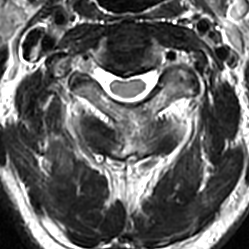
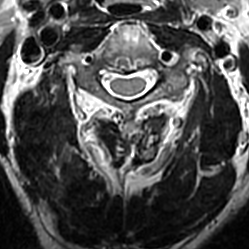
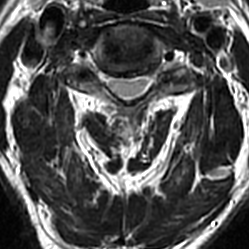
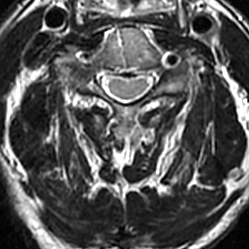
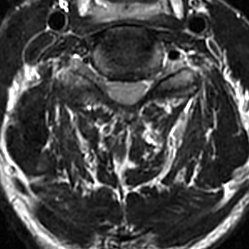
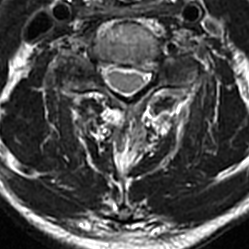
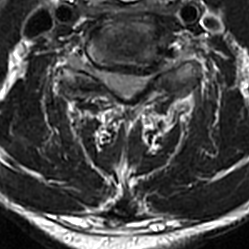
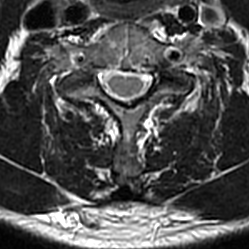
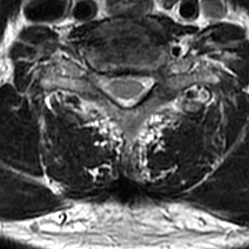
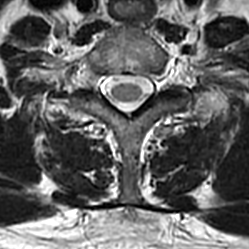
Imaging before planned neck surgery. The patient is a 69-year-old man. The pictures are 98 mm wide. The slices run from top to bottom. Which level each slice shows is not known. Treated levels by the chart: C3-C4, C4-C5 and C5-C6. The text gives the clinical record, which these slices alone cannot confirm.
{"study": "axial T2-weighted MRI", "clinical_diagnosis": "spondylosis of the cervical spine", "operation": "anterior cervical discectomy and fusion (ACDF)"}